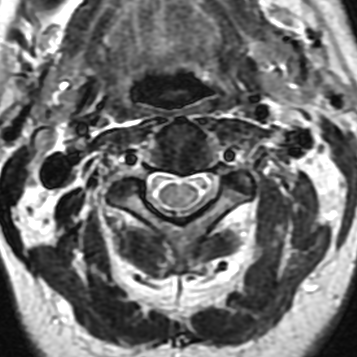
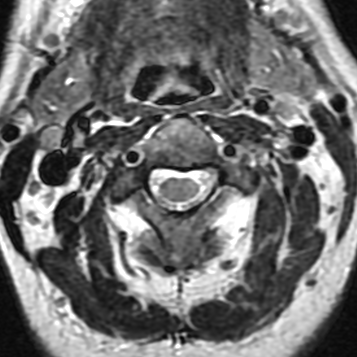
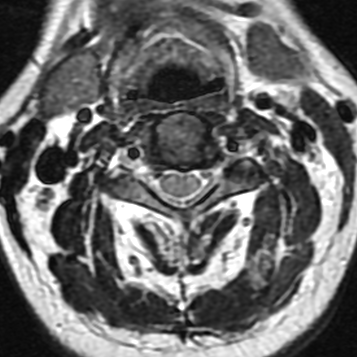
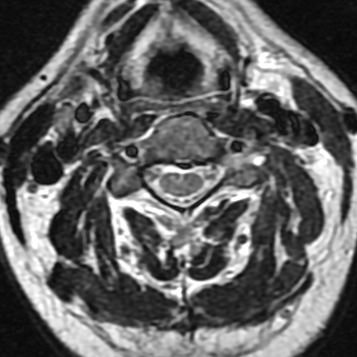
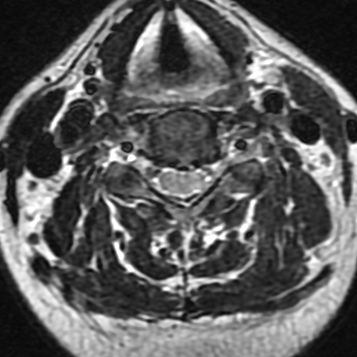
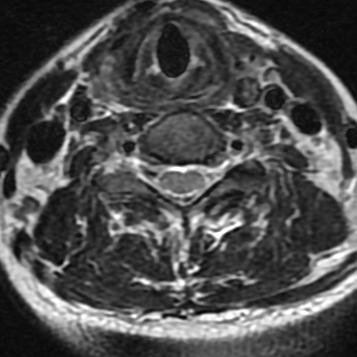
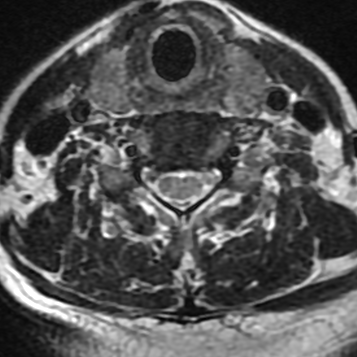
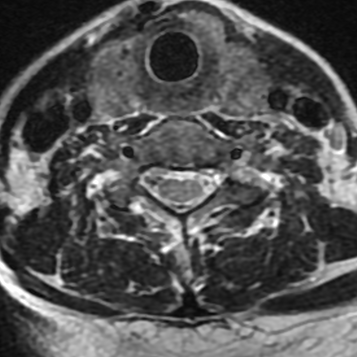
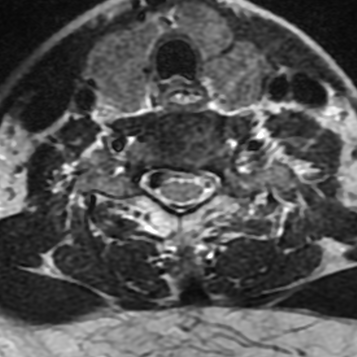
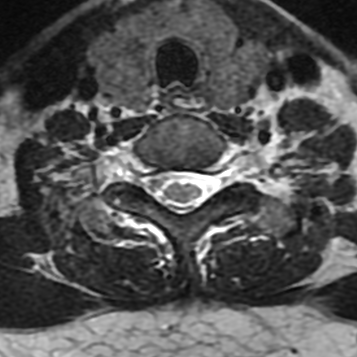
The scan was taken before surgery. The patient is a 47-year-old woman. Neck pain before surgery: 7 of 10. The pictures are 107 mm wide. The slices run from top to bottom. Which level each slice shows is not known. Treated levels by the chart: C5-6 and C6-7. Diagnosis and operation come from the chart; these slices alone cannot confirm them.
Cervical spine, T2-weighted MRI in the axial plane. Clinical diagnosis: spondylosis of the cervical spine. Surgery was anterior cervical discectomy and fusion (ACDF).